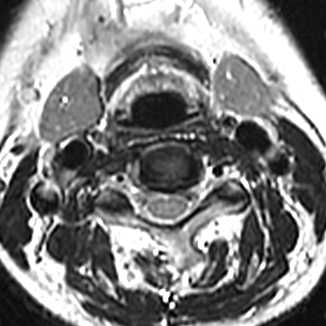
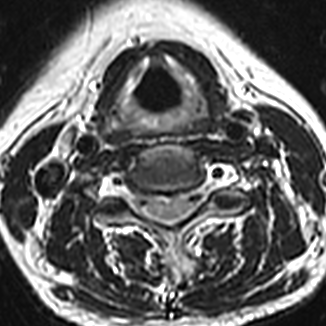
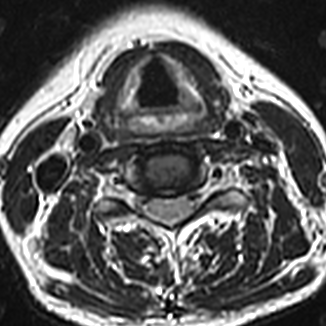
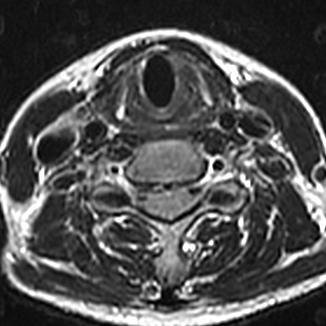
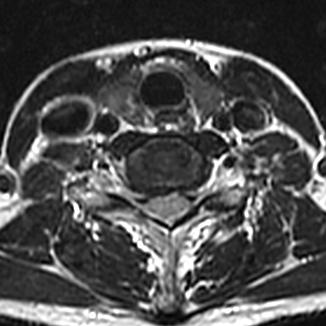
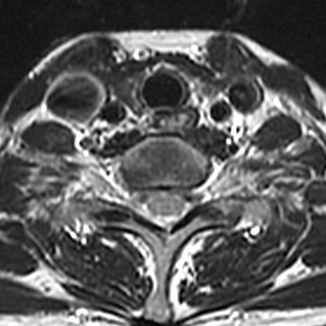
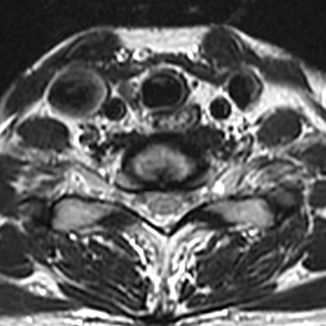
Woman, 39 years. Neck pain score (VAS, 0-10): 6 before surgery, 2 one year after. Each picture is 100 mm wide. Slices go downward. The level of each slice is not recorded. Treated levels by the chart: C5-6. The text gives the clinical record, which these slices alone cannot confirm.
Study: Cervical spine, T2-weighted MRI in the axial plane.
Diagnosis: symptomatic cervical spondylosis. Surgery was anterior cervical discectomy and fusion (ACDF).